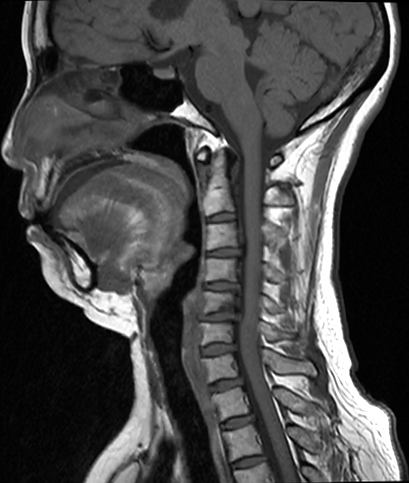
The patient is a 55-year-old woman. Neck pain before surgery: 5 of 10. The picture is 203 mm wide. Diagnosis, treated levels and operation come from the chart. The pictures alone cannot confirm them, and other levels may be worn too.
T1-weighted MRI in the sagittal plane of the cervical spine. Clinical diagnosis: spondylosis of the cervical spine. The levels chosen for surgery are C3/C4, C4/C5 and C5/C6. Treatment: ACDF, C3/C4, C4/C5 and C5/C6.